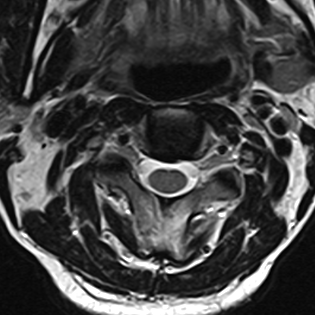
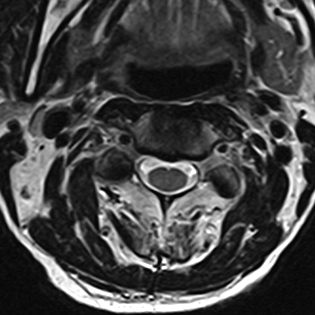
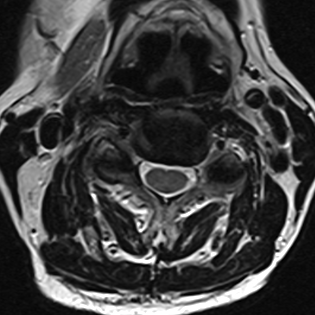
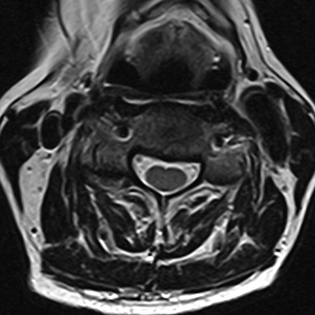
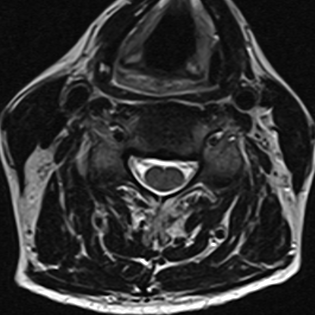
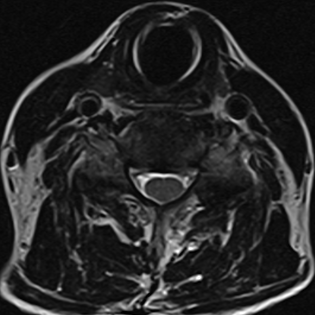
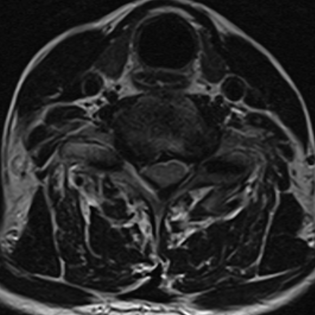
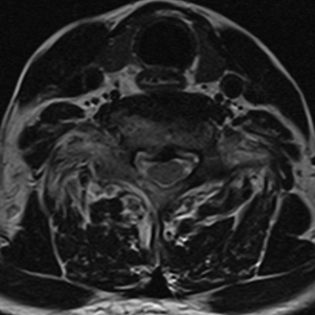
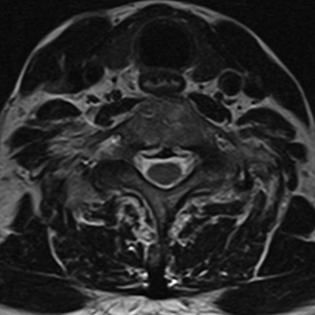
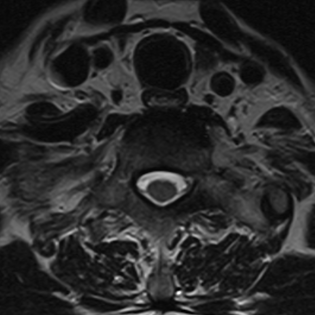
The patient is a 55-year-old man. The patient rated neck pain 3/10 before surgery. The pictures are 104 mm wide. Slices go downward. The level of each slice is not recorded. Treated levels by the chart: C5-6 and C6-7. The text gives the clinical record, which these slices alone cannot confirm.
{"study": "axial T2-weighted MRI", "clinical_diagnosis": "cervical spondylosis", "operation": "anterior discectomy and fusion"}